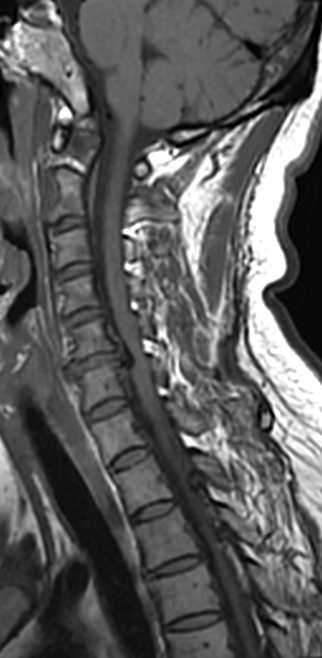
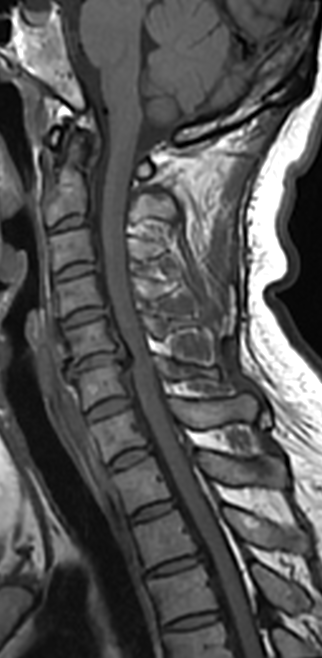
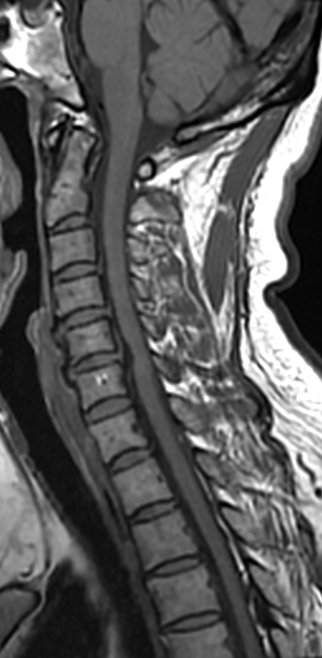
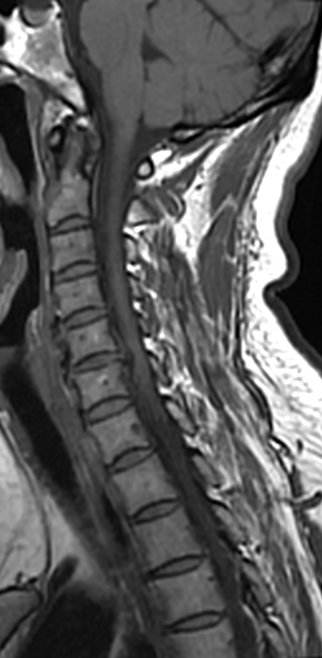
Images 1 to 4: T1-weighted MRI in the sagittal plane.
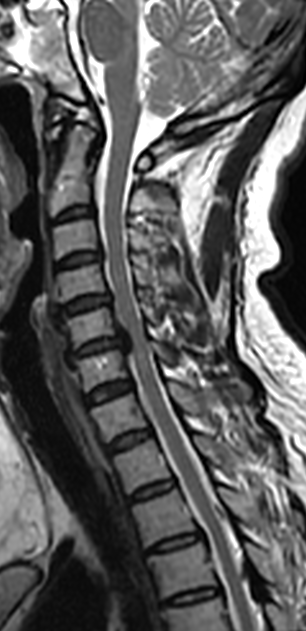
Image 5: sagittal T2-weighted MRI.
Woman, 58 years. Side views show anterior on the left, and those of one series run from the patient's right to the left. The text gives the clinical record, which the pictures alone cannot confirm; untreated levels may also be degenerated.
The clinical diagnosis was symptomatic cervical spondylosis. Surgery treated C5/C6.